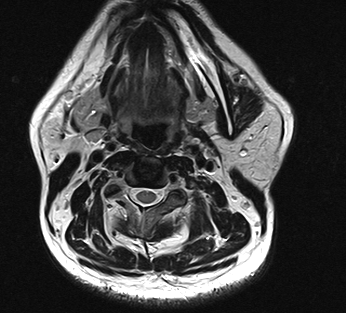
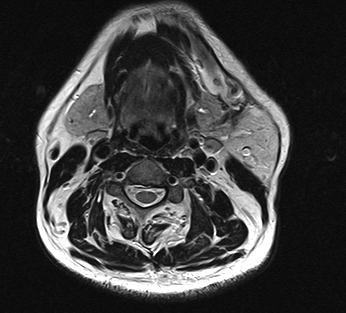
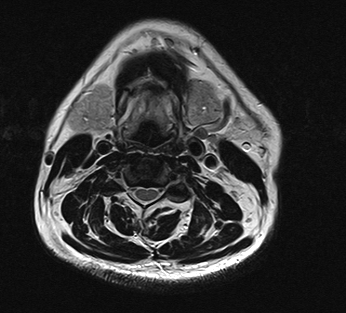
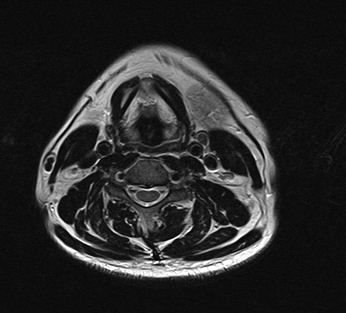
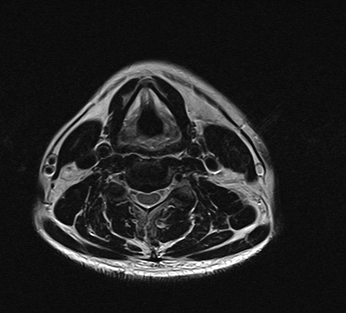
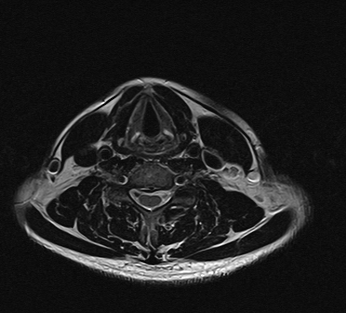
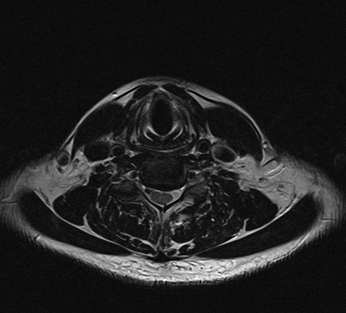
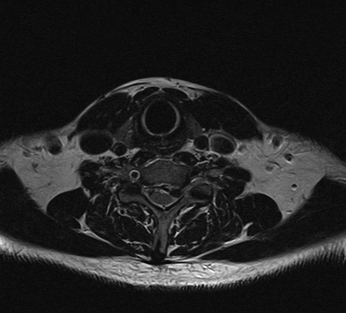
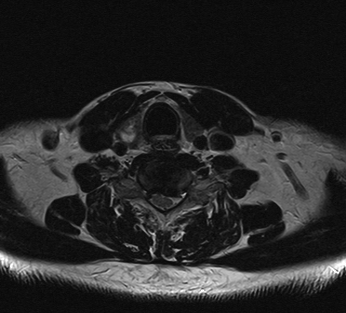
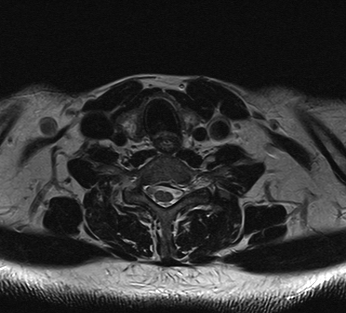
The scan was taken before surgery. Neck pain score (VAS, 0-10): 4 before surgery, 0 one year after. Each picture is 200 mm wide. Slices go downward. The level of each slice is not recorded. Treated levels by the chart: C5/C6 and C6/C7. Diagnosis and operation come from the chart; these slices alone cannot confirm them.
- Cervical spine, transverse T2 MRI.
- Diagnosis: cervical spondylosis.